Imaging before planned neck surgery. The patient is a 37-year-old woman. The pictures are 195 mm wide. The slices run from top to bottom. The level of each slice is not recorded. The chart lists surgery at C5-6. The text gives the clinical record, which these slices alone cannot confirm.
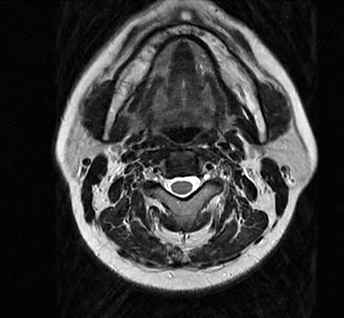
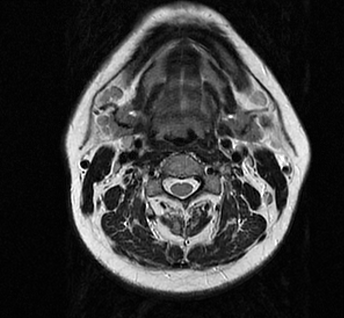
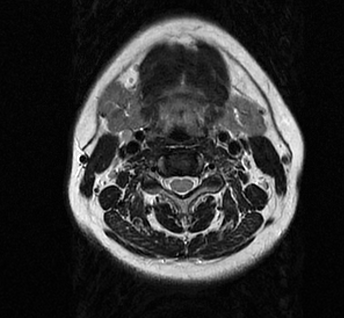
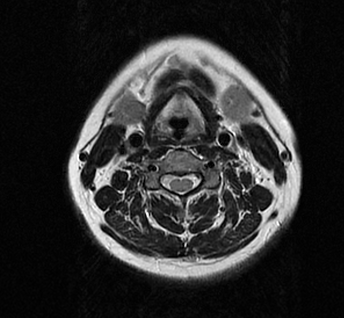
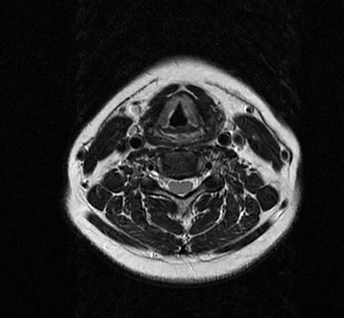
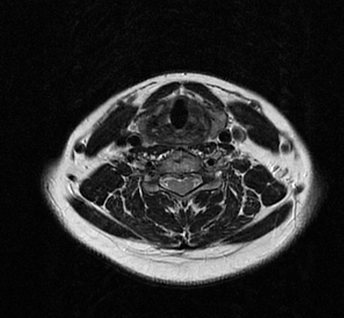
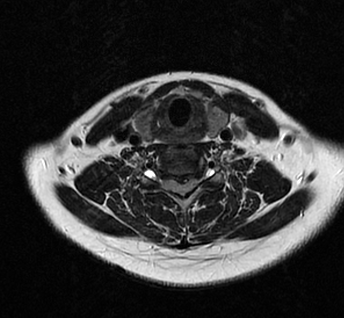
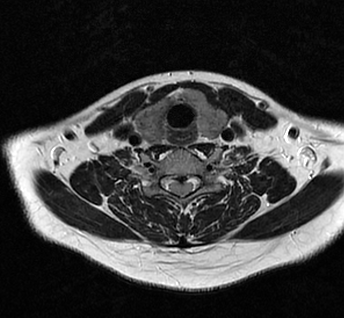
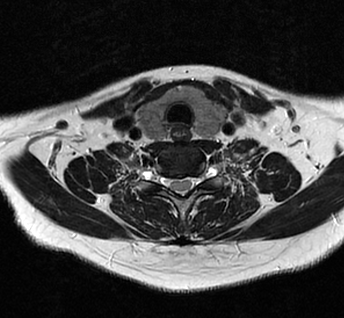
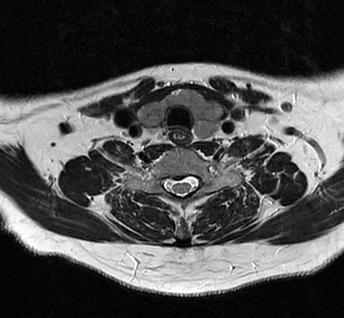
Cervical spine, axial T2-weighted MRI. Diagnosis: cervical spondylosis. The patient went on to ACDF.